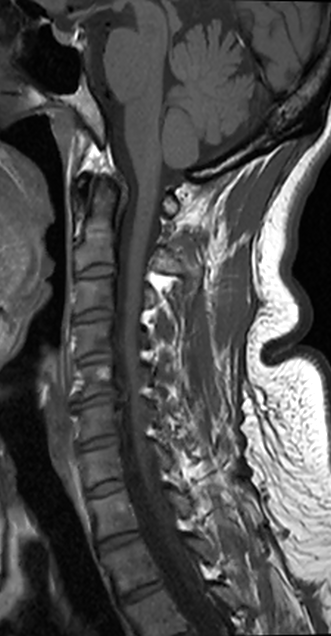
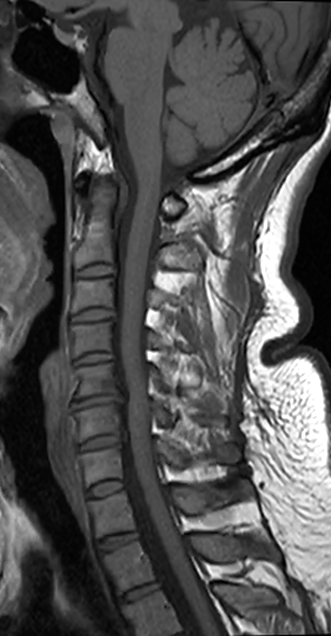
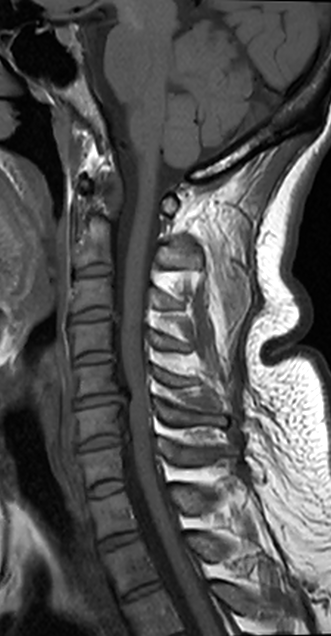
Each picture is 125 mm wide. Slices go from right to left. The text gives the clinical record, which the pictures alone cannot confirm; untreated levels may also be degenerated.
Study: Cervical spine, sagittal T1-weighted MRI.
The clinical diagnosis was symptomatic cervical spondylosis. The levels chosen for surgery are C5-6 and C6-7. The patient went on to anterior cervical discectomy and fusion at C5-6 and C6-7.